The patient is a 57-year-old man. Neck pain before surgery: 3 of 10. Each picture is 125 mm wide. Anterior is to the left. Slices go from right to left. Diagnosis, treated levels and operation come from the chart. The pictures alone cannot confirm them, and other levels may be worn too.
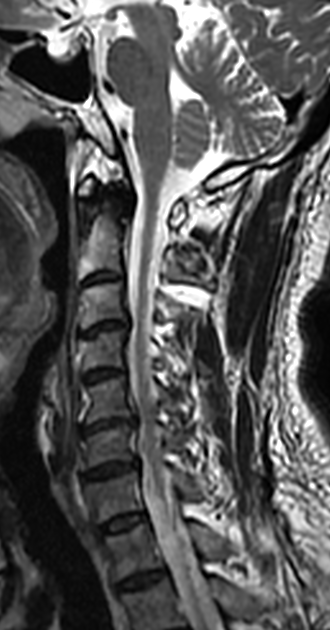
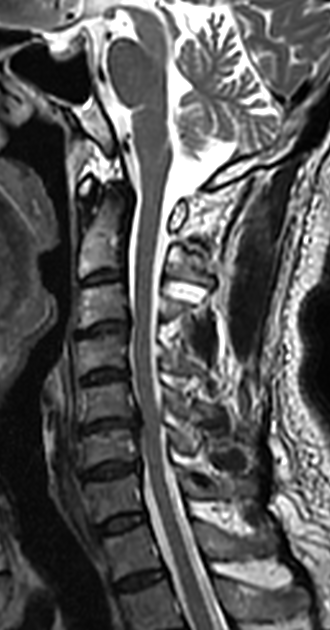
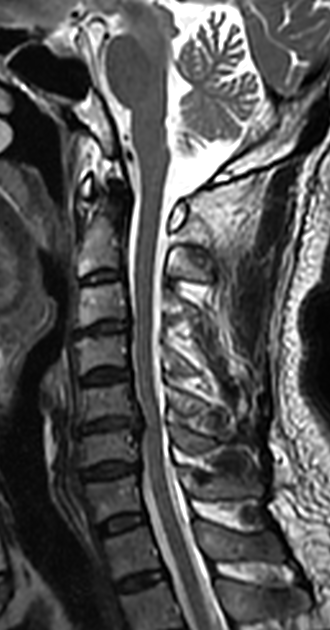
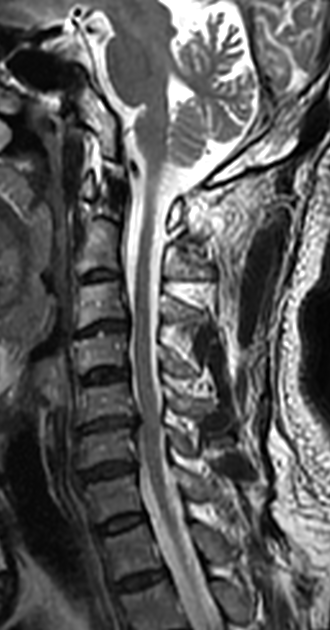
- T2-weighted MRI in the sagittal plane of the cervical spine.
- Diagnosis: cervical spondylosis.
- The level chosen for surgery is C5/C6.